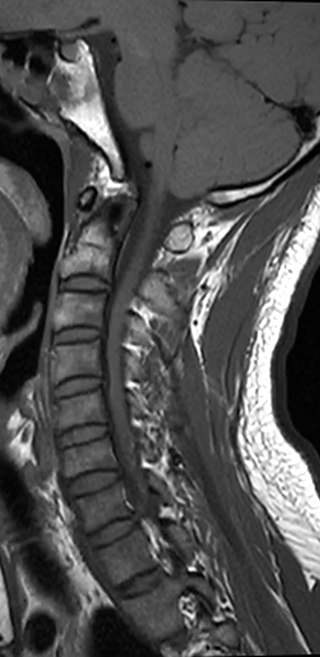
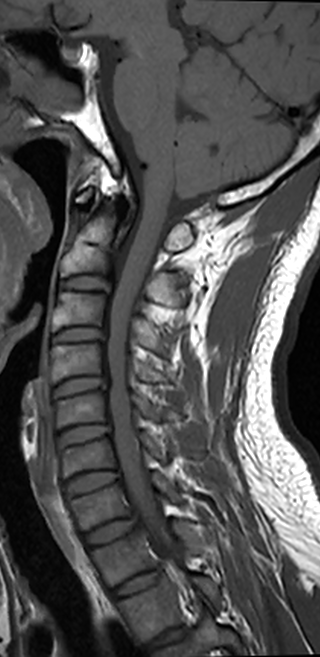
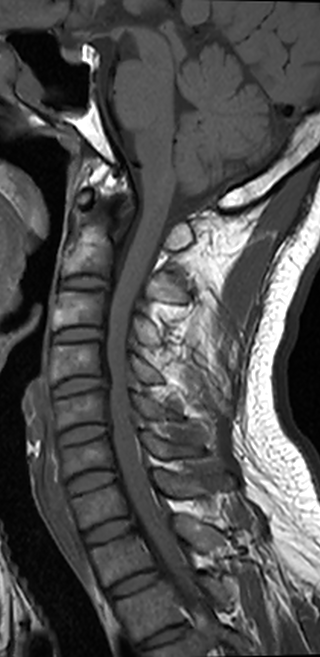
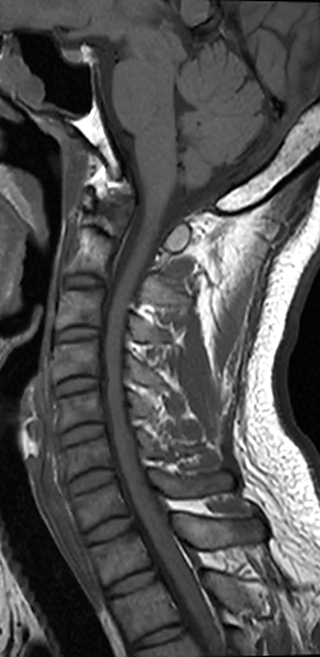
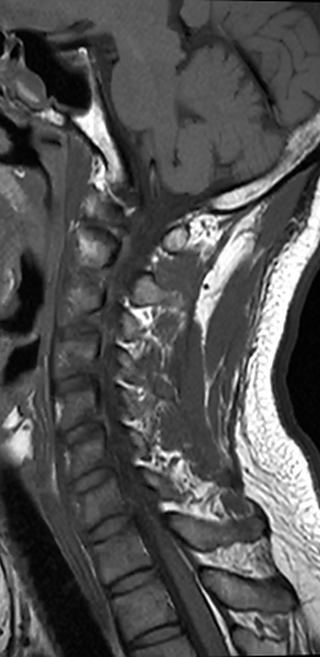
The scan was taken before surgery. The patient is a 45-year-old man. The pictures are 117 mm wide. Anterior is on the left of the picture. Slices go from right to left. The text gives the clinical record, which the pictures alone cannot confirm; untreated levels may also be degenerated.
Study: Cervical spine, sagittal T1 MRI.
Diagnosis: cervical spondylosis. Surgery treated C3/C4, C4/C5 and C5/C6. Surgery was ACDF at C3/C4, C4/C5 and C5/C6.